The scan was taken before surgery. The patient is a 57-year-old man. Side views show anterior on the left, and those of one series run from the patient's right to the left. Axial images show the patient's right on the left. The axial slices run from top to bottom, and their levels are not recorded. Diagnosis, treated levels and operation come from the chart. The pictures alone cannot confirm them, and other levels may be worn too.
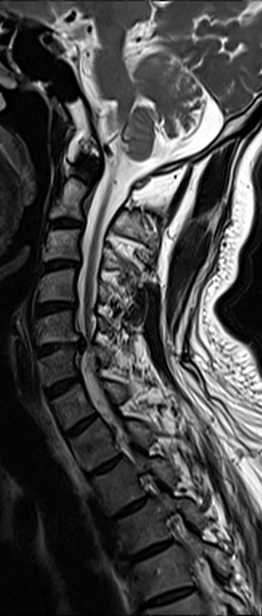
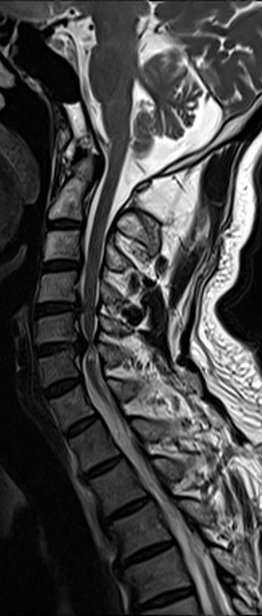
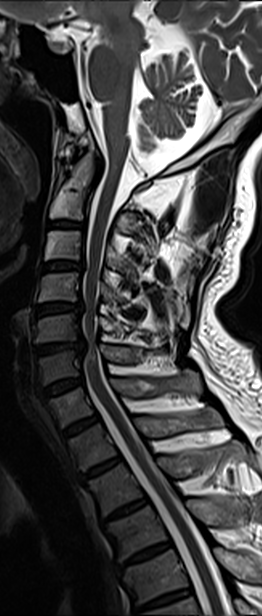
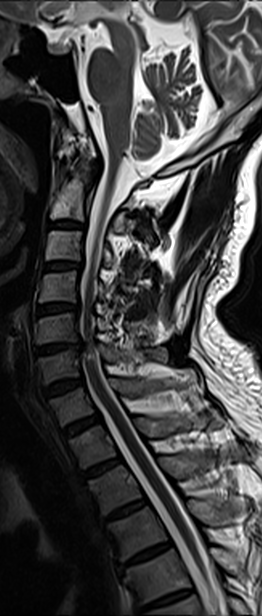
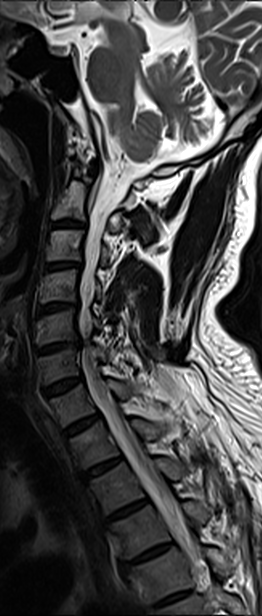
Images 1 to 5: T2-weighted MRI in the sagittal plane.
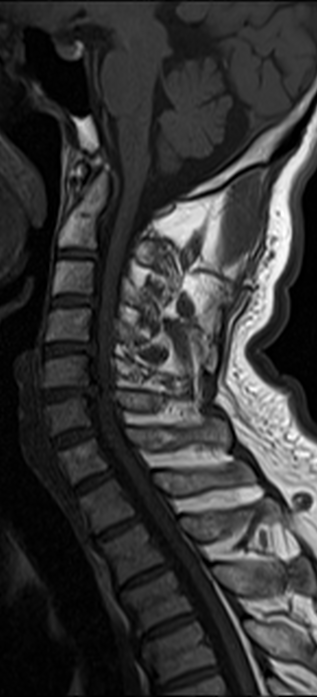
Image 6: sagittal T1 MRI.
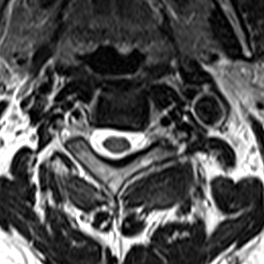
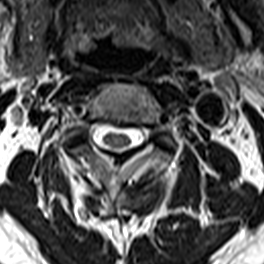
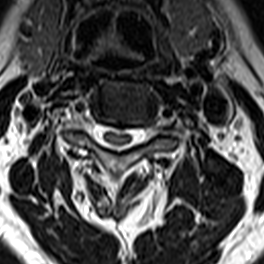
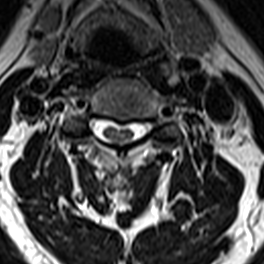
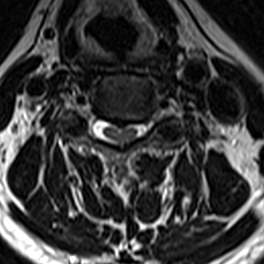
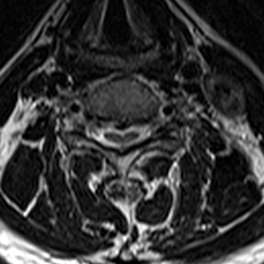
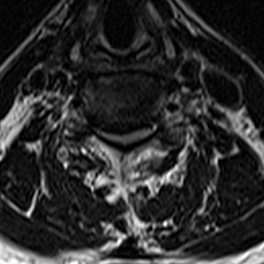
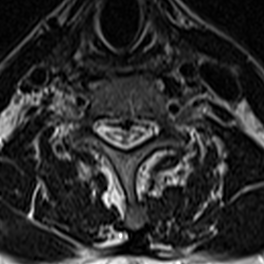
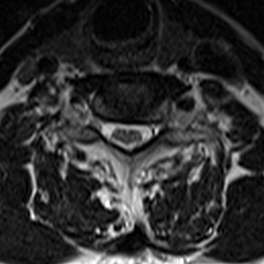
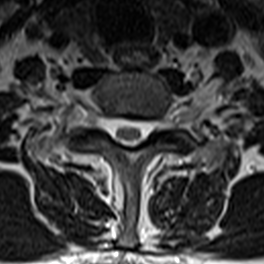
Images 7 to 16: transverse T2 MRI.
Clinical diagnosis: cervical spondylosis. Surgery treated C4-C5 and C5-C6. The patient went on to anterior cervical corpectomy and fusion of C5, which treats C4-C5 and C5-C6.